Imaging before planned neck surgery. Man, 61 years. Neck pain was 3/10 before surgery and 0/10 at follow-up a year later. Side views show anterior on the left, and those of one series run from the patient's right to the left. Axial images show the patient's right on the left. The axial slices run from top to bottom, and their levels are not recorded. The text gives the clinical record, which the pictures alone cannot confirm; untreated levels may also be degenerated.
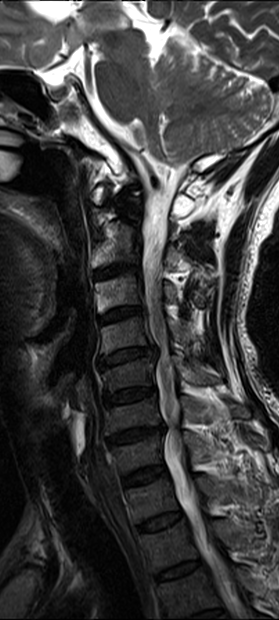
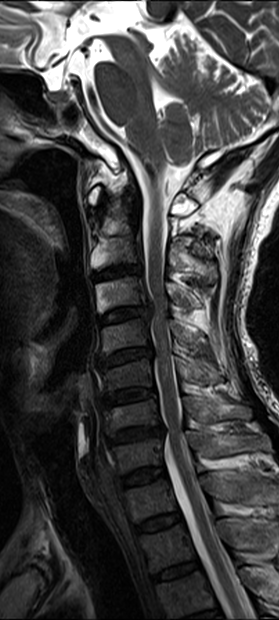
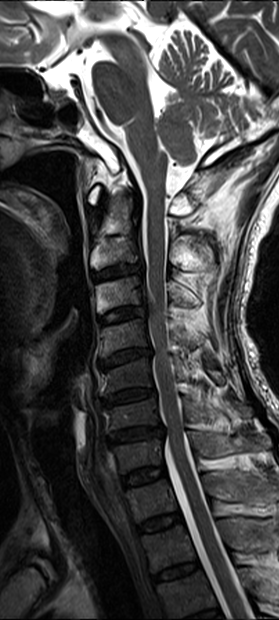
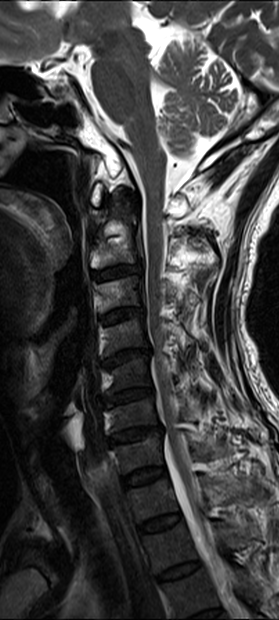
Images 1 to 4: sagittal T2 MRI.
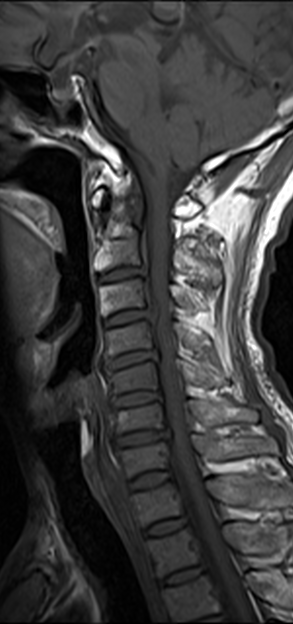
Image 5: sagittal T1-weighted MRI.
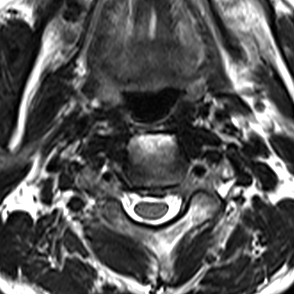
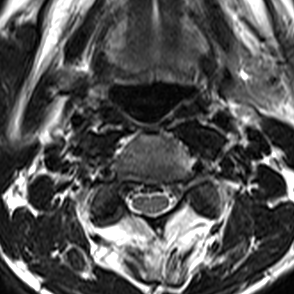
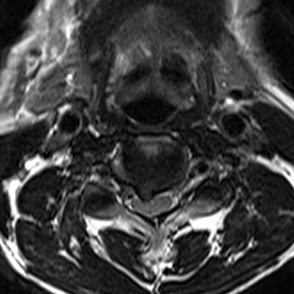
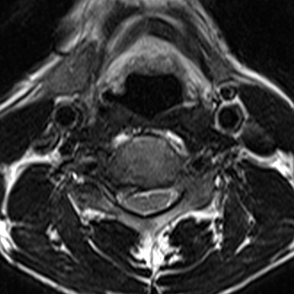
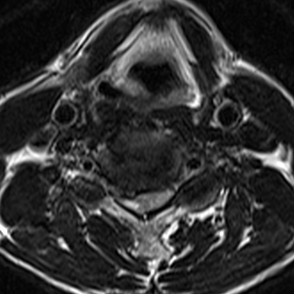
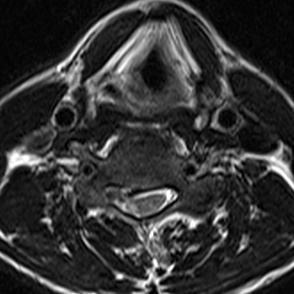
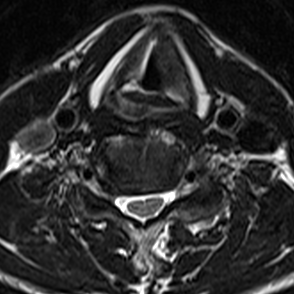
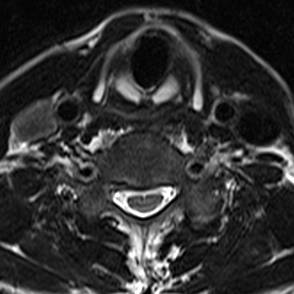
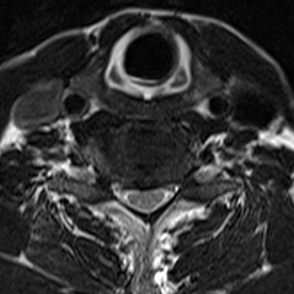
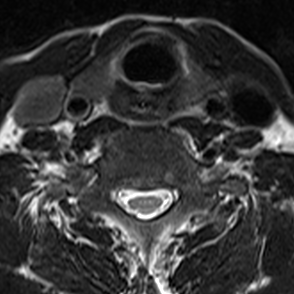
Images 6 to 15: transverse T2 MRI.
Diagnosis: symptomatic cervical spondylosis. Two disc levels were treated: C3-4 and C4-5. Surgery was ACDF at C3-4 and C4-5.